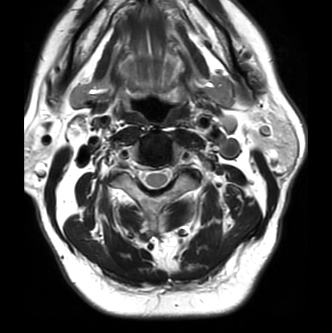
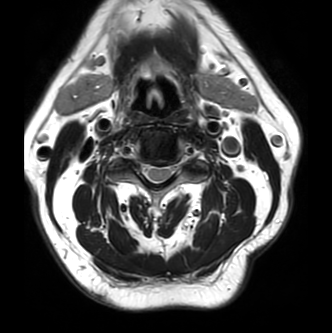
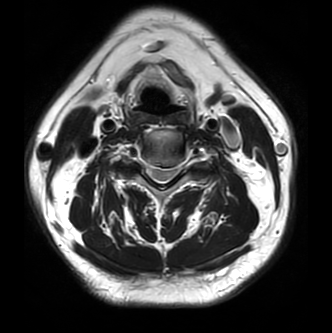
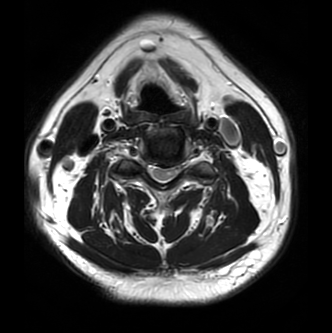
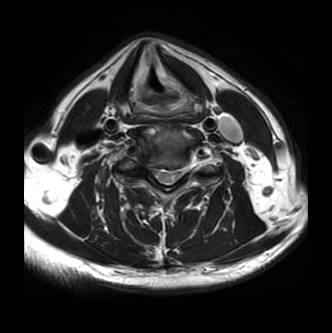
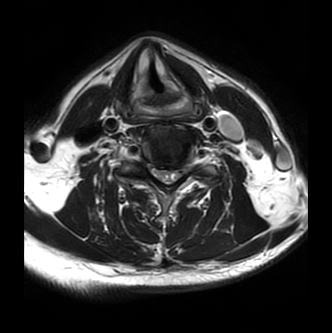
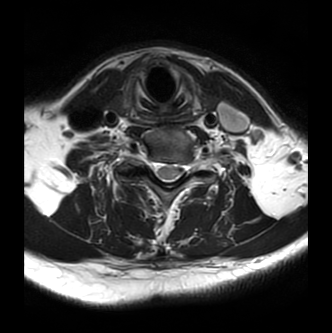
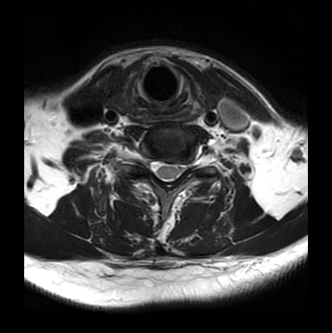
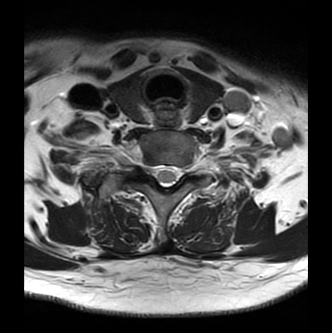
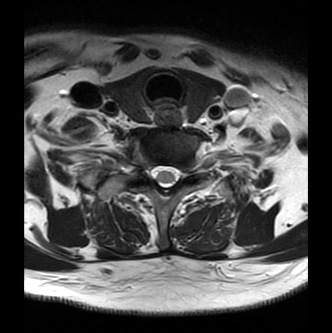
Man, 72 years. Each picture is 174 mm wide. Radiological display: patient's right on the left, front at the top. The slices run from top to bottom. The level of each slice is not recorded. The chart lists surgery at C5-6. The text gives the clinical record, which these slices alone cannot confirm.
This is a T2-weighted MRI in the axial plane of the neck. The clinical diagnosis was symptomatic cervical spondylosis. The patient went on to ACDF.